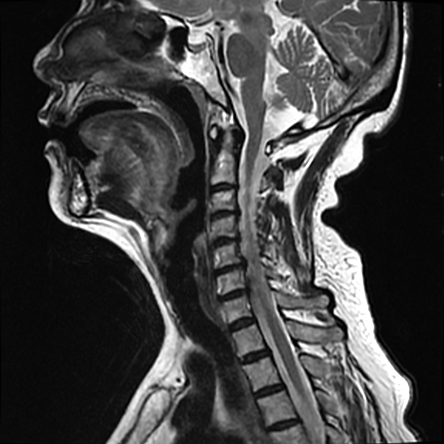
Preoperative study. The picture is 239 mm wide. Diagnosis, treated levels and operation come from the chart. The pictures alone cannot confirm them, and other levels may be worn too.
Study: Cervical spine, sagittal T2-weighted MRI.
Diagnosis: symptomatic cervical spondylosis. The treated levels are C5/C6 and C6/C7. Treatment: anterior cervical discectomy and fusion (ACDF), C5/C6 and C6/C7.